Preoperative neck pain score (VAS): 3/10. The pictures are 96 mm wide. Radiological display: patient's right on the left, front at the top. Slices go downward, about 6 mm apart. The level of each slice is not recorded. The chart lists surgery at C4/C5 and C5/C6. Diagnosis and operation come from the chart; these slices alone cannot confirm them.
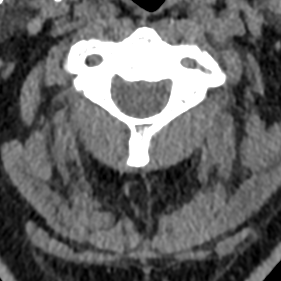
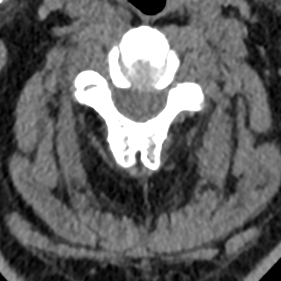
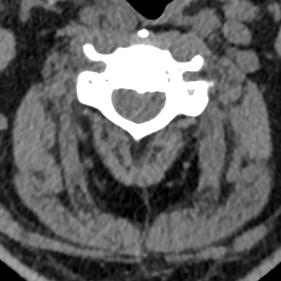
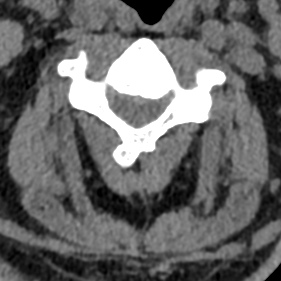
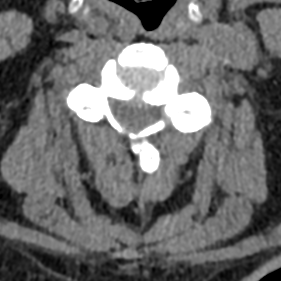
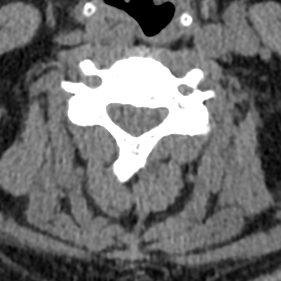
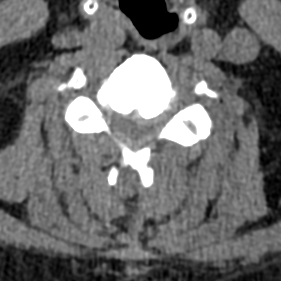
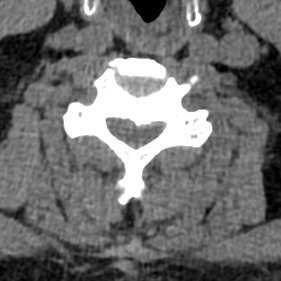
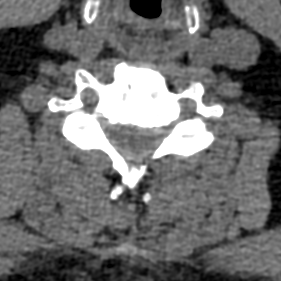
- This is an axial CT in a soft-tissue window of the neck.
- Clinical diagnosis: spondylosis of the cervical spine.
- Treatment: anterior corpectomy and fusion.